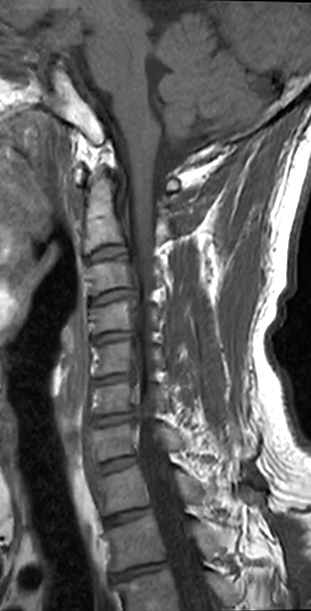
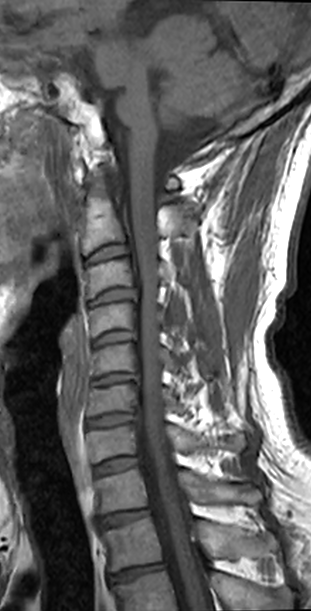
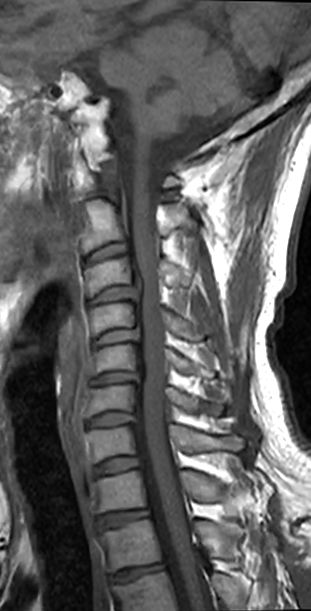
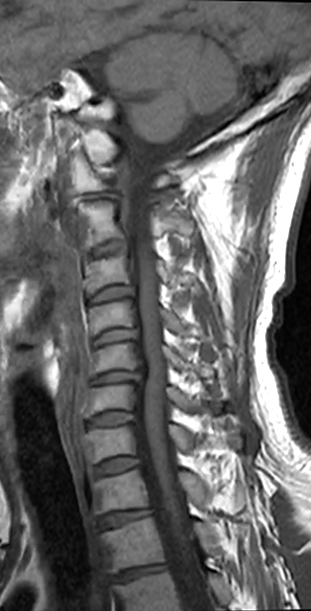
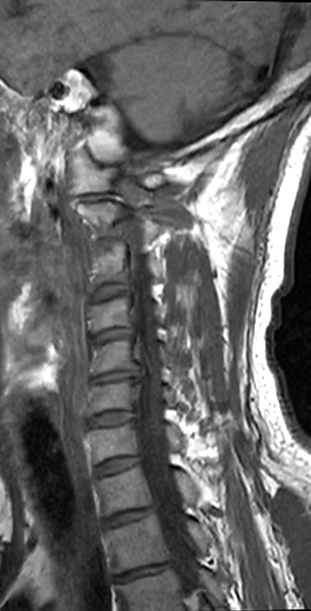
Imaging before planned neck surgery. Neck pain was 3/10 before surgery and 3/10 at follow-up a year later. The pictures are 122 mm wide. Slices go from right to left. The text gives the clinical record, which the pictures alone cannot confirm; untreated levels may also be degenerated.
This is a T1-weighted MRI in the sagittal plane of the neck. The patient has symptomatic cervical spondylosis. The level chosen for surgery is C5-C6. The patient went on to anterior cervical discectomy and fusion at C5-C6.